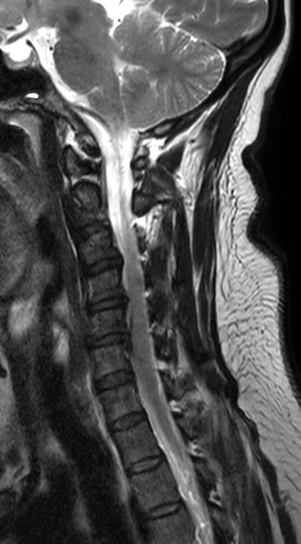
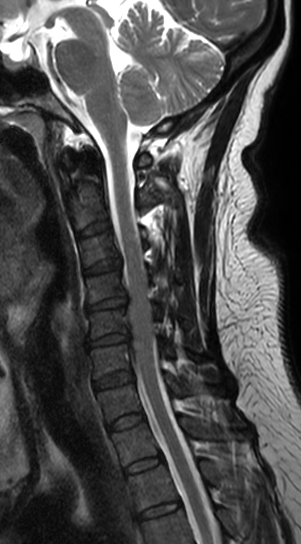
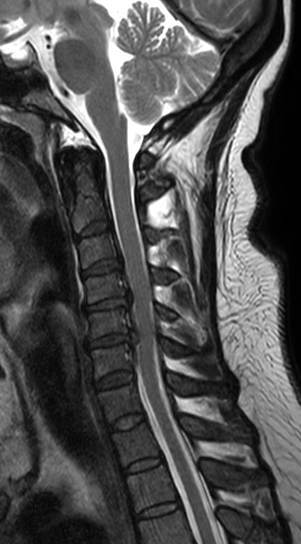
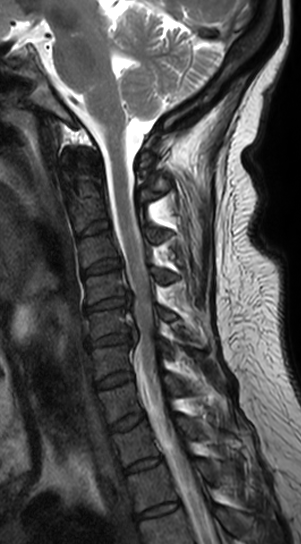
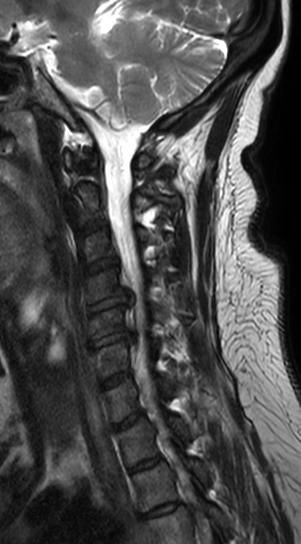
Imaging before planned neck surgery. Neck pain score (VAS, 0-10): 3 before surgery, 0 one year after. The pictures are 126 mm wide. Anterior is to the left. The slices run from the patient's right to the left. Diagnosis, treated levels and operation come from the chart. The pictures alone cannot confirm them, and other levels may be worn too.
{"study": "sagittal T2 MRI", "clinical_diagnosis": "symptomatic cervical spondylosis", "levels": ["C4-5", "C5-6"], "operation": "anterior discectomy and fusion"}